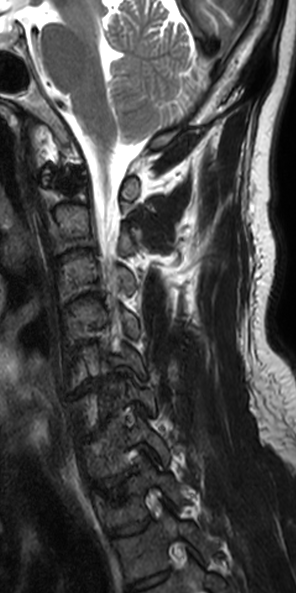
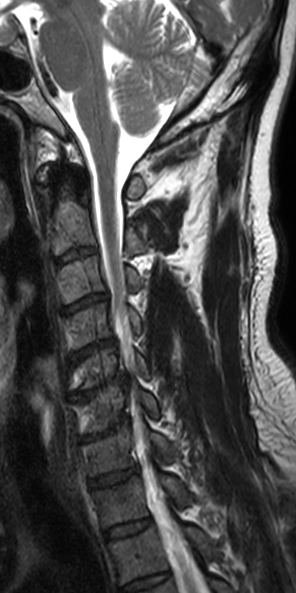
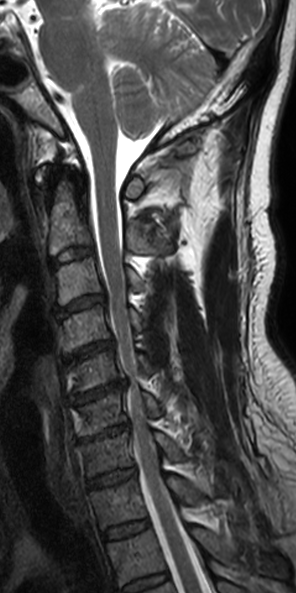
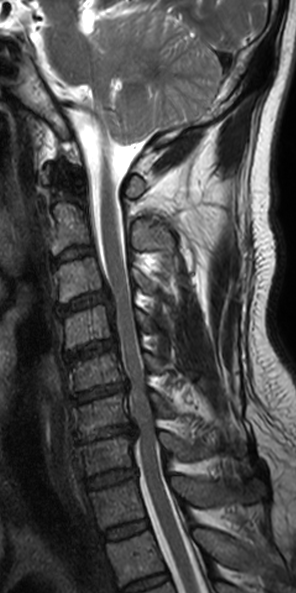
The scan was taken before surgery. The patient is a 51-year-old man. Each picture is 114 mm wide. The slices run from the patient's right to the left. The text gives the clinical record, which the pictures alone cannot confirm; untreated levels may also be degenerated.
Cervical spine, sagittal T2-weighted MRI. Clinical diagnosis: spondylosis of the cervical spine. The treated levels are C3/C4, C4/C5, C5/C6 and C6/C7.